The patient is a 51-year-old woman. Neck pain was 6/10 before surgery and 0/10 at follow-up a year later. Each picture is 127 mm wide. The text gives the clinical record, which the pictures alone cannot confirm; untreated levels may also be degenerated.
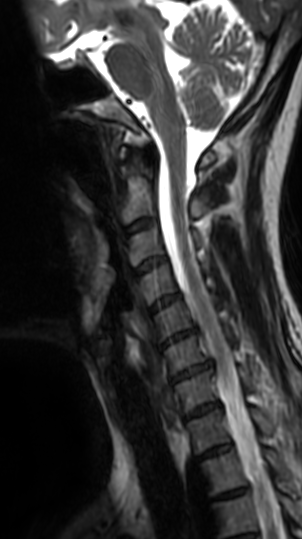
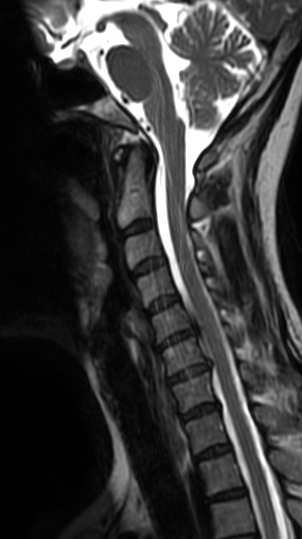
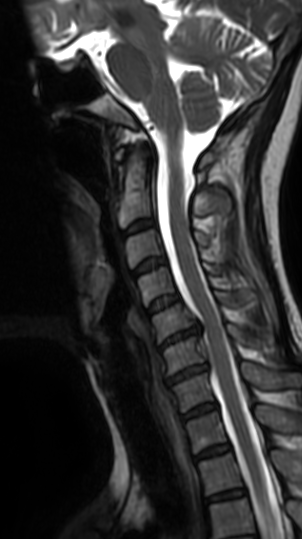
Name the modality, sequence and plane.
Cervical spine, sagittal T2-weighted MRI.
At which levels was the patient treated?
C5/C6 and C6/C7.
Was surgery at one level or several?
Two levels.
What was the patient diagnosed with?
Symptomatic cervical spondylosis.
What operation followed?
Treatment: ACDF, C5/C6 and C6/C7.